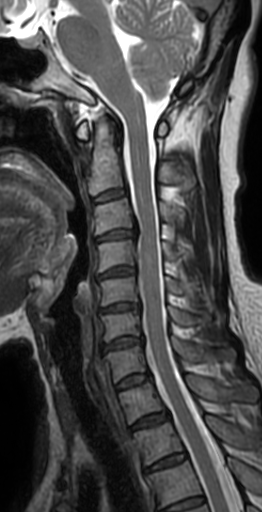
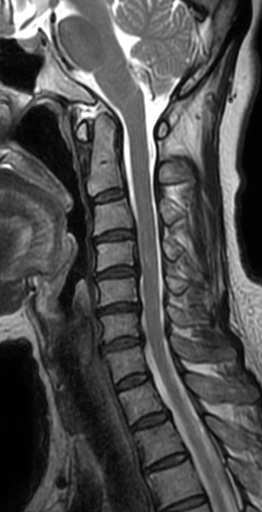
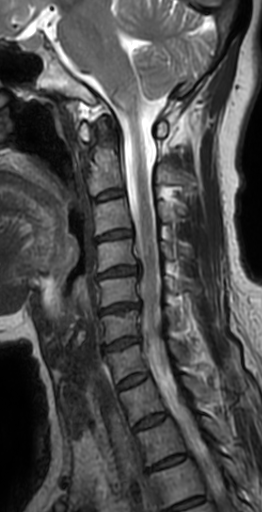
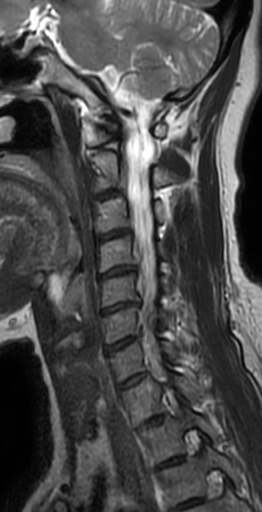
Images 1 to 4: T2-weighted MRI in the sagittal plane.
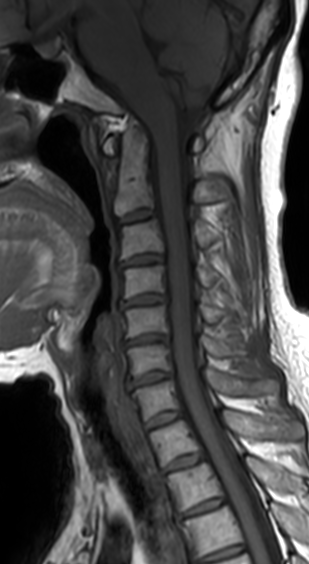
Image 5: sagittal T1-weighted MRI.
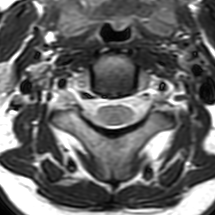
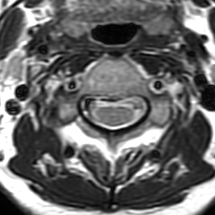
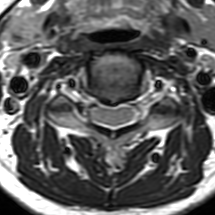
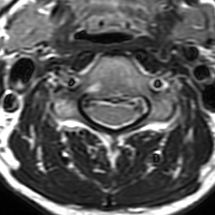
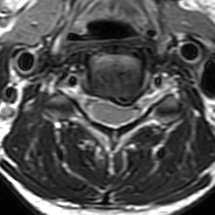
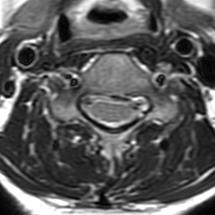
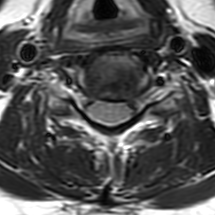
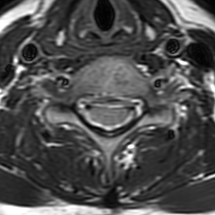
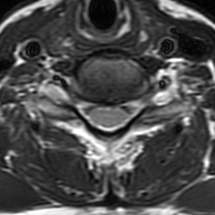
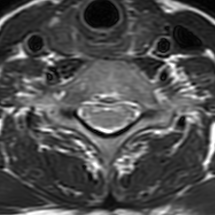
Images 6 to 15: T2-weighted MRI in the axial plane.
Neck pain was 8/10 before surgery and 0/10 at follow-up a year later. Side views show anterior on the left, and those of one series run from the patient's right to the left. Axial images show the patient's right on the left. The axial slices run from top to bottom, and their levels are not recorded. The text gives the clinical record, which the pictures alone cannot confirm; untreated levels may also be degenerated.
- The patient has cervical spondylosis.
- Surgery treated C4-5.
- The patient went on to anterior discectomy and fusion at C4-5.